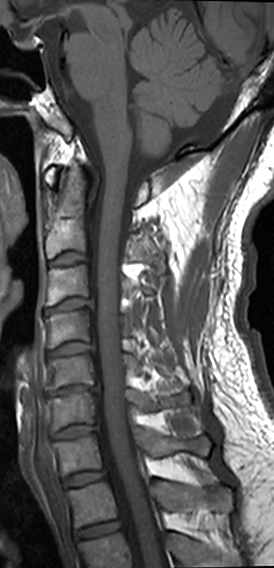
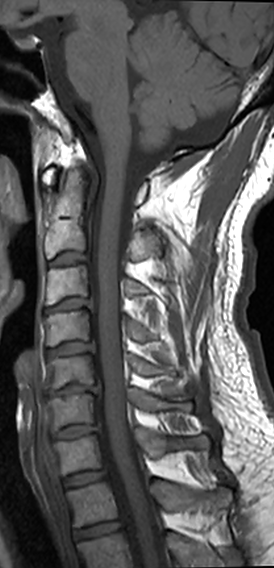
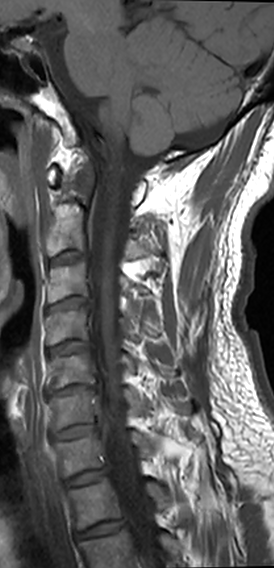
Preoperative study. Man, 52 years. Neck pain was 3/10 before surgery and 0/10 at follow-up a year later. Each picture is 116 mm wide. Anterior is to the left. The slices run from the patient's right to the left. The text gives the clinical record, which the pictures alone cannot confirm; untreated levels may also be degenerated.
Sagittal T1-weighted MRI of the cervical spine. The patient has spondylosis of the cervical spine. Surgery treated C5/C6 and C6/C7. Surgery was anterior discectomy and fusion at C5/C6 and C6/C7.